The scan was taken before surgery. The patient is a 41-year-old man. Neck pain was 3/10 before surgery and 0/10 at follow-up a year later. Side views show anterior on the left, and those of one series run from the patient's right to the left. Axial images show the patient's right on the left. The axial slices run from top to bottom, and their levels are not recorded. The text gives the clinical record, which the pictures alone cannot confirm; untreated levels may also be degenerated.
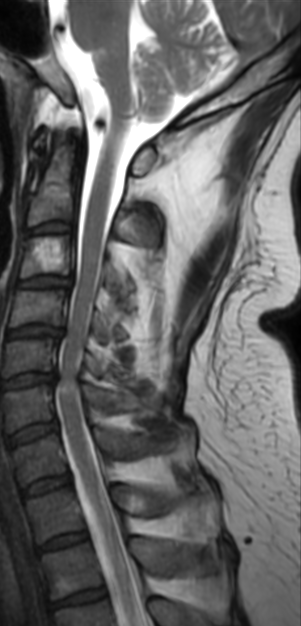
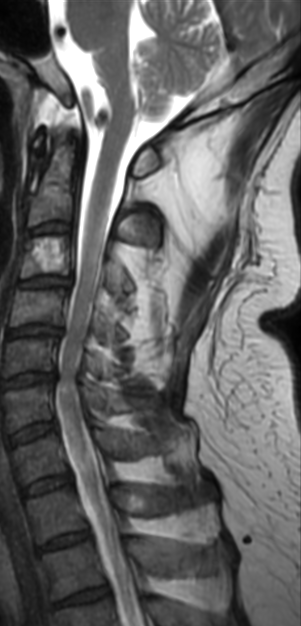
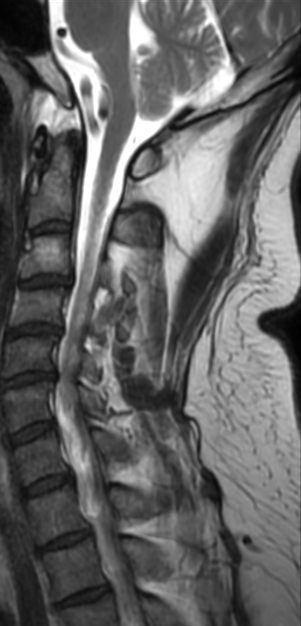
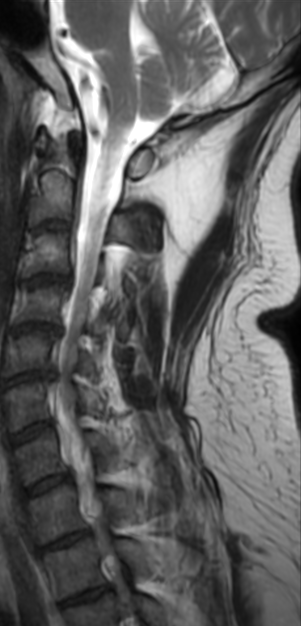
Images 1 to 4: T2-weighted MRI in the sagittal plane.
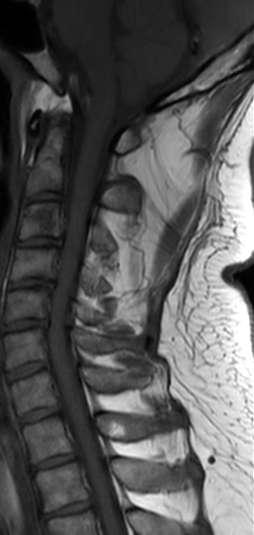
Image 5: sagittal T1-weighted MRI.
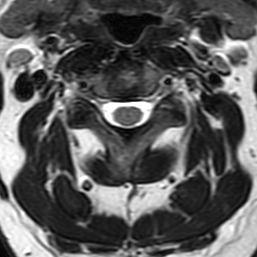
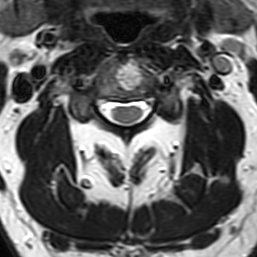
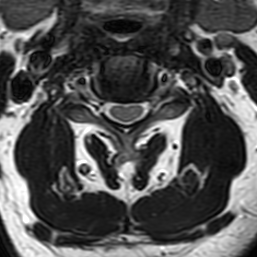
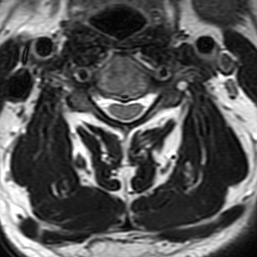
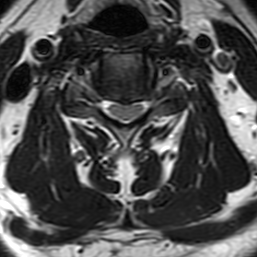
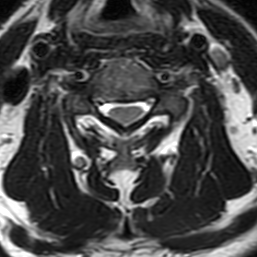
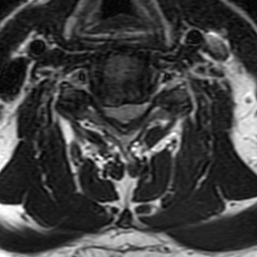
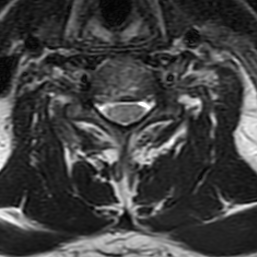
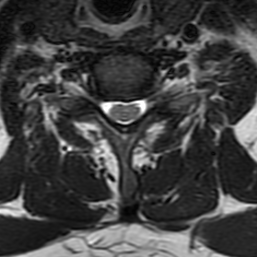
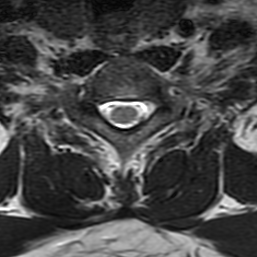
Images 6 to 15: T2-weighted MRI in the axial plane.
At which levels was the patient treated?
C5-6.
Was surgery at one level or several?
One level.
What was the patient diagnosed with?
Spondylosis of the cervical spine.
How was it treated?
Treatment: anterior discectomy and fusion, C5-6.